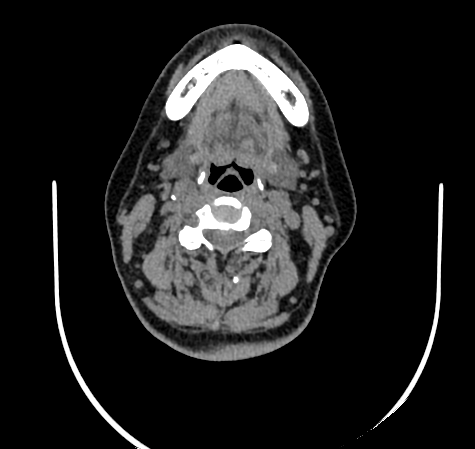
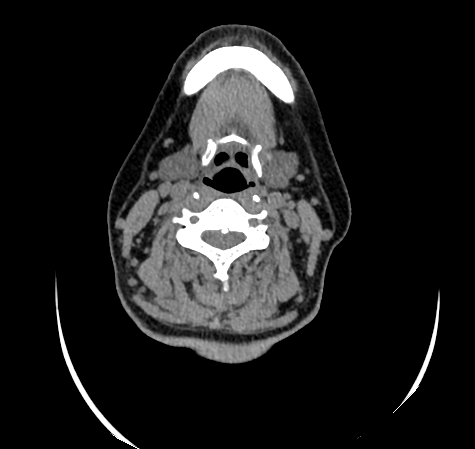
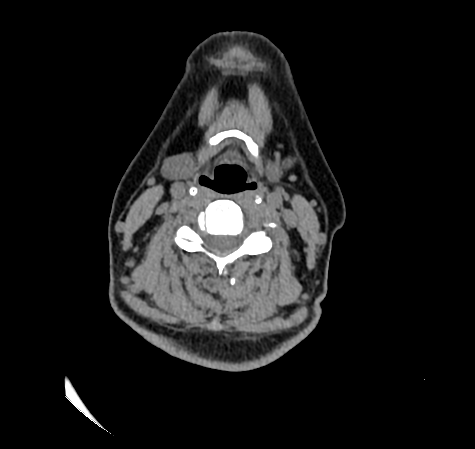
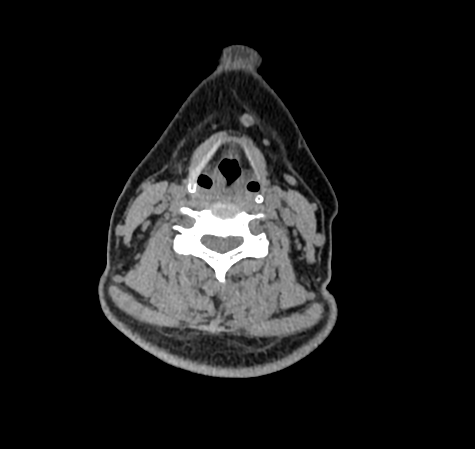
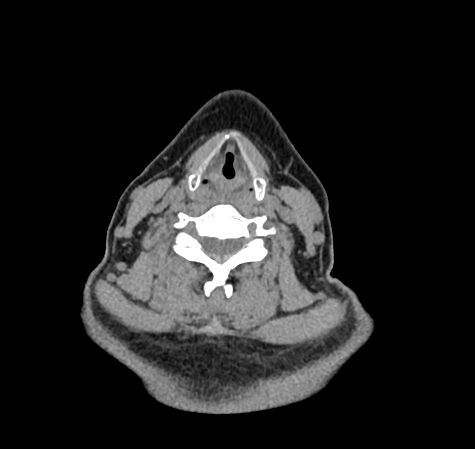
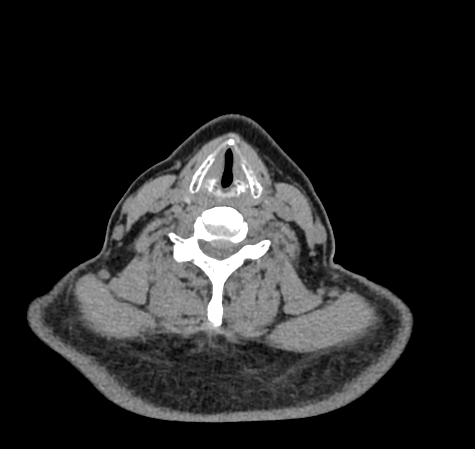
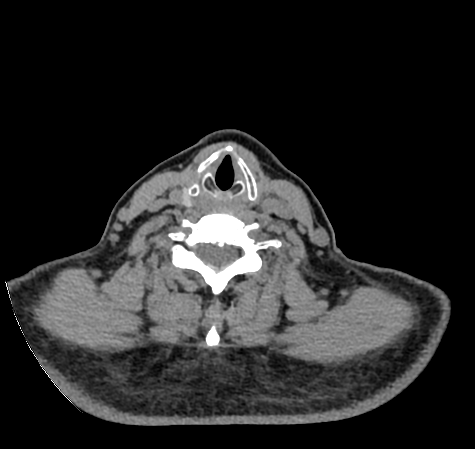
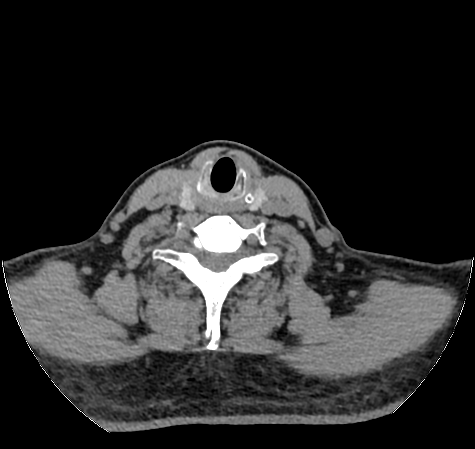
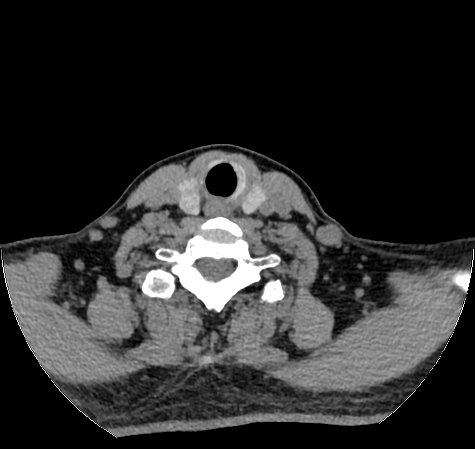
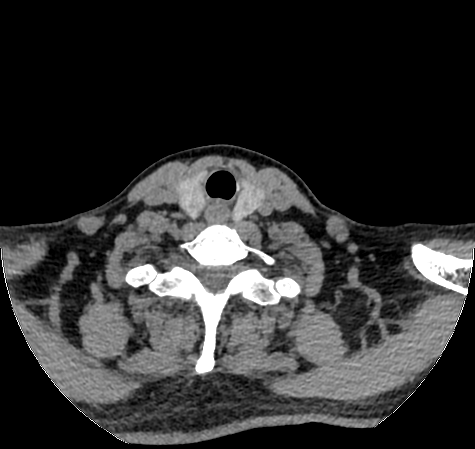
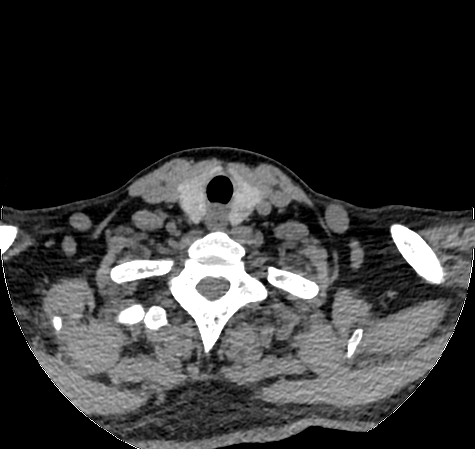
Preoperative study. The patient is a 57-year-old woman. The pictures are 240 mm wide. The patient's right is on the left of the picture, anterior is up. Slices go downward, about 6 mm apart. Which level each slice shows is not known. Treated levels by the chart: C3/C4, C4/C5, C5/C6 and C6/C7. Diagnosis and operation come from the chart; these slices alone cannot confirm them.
{"study": "axial CT in a soft-tissue window", "clinical_diagnosis": "cervical spondylosis", "operation": "anterior cervical discectomy and fusion"}